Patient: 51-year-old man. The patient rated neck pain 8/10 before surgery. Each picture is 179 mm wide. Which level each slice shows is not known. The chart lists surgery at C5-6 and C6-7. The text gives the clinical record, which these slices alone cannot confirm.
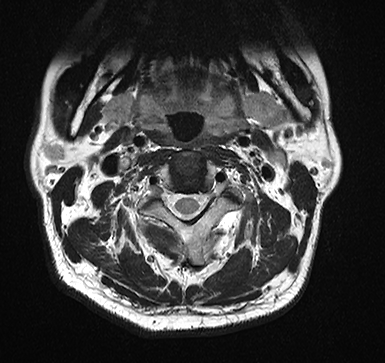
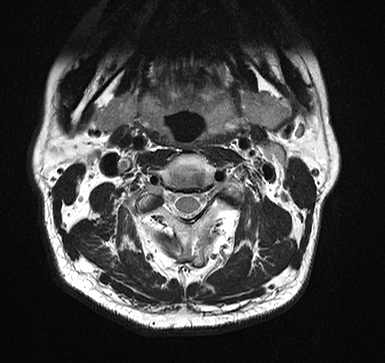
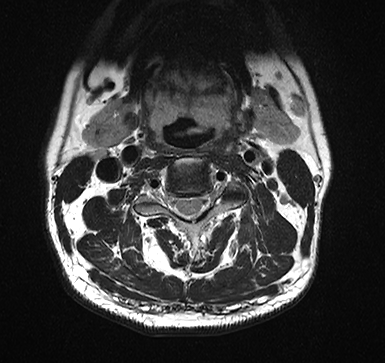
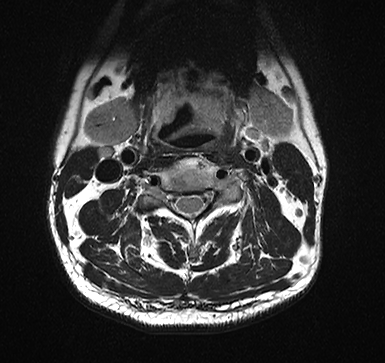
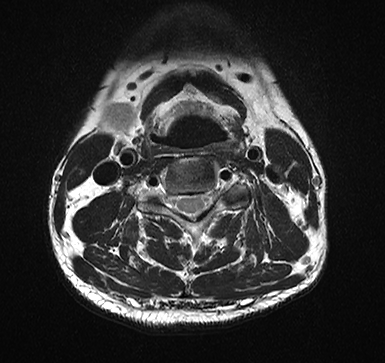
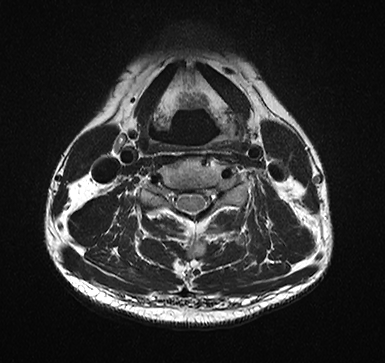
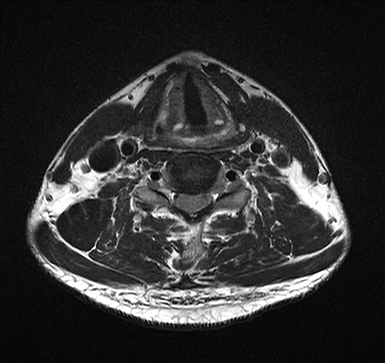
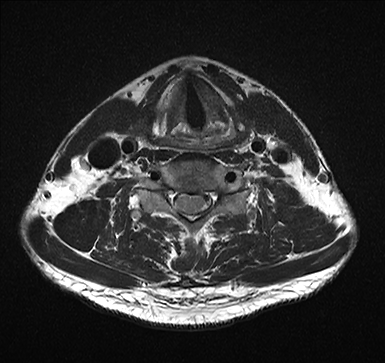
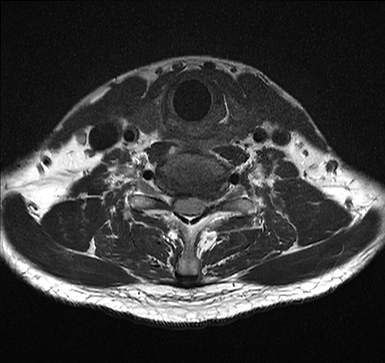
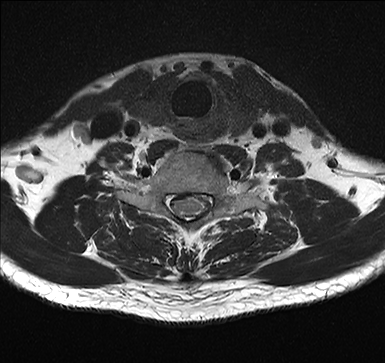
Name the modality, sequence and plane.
Cervical spine, transverse T2 MRI.
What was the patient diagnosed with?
Symptomatic cervical spondylosis.
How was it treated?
Surgery was ACDF.